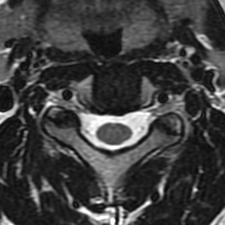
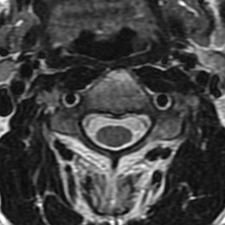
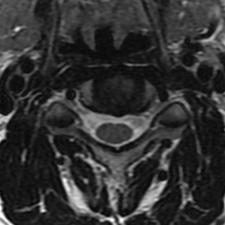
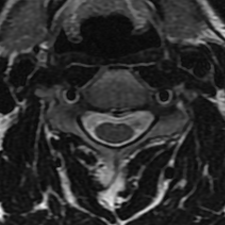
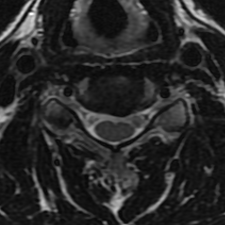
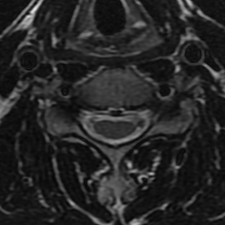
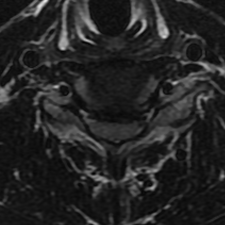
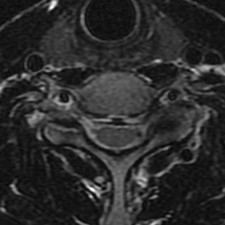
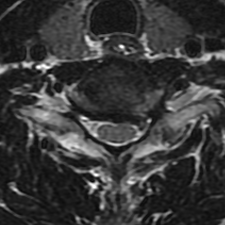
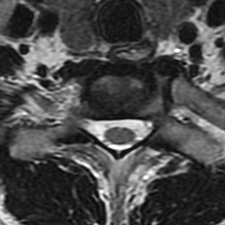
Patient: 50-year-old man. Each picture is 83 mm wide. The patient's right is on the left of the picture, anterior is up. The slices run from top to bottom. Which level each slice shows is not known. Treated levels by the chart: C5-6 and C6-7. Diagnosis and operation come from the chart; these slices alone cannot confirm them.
Cervical spine, transverse T2 MRI. The patient has symptomatic cervical spondylosis.